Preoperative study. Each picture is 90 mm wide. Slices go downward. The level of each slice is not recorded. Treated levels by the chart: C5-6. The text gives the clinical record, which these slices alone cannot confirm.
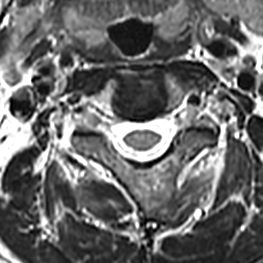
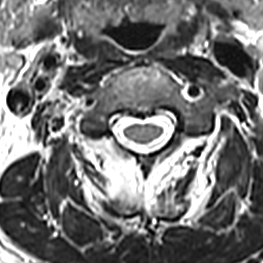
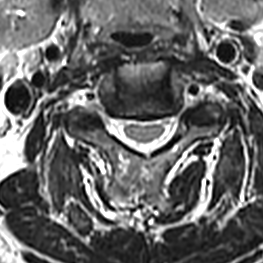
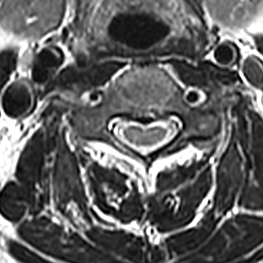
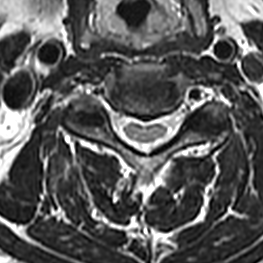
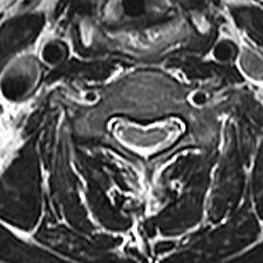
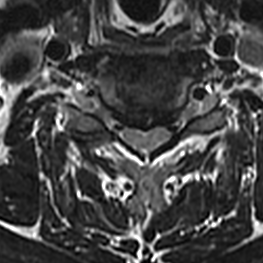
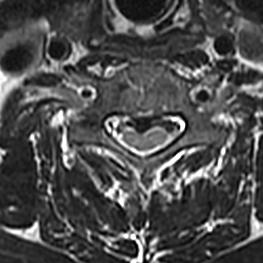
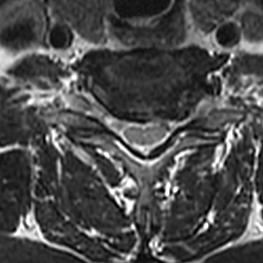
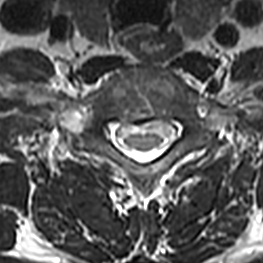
{"study": "transverse T2 MRI", "clinical_diagnosis": "cervical spondylosis", "operation": "anterior discectomy and fusion"}